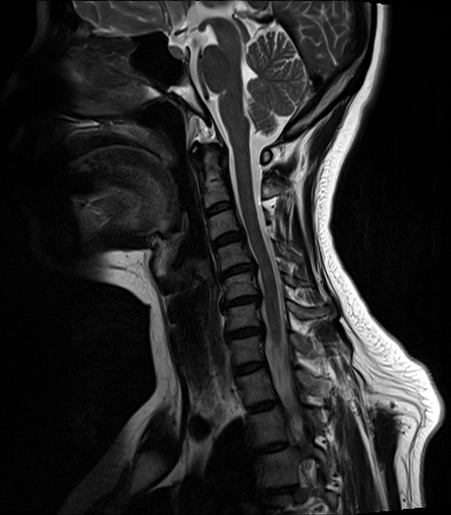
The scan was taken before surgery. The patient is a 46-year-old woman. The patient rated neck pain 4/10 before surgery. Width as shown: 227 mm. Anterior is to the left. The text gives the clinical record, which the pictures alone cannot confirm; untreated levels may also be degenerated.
T2-weighted MRI in the sagittal plane of the cervical spine. Diagnosis: cervical spondylosis. Surgery treated C4/C5 and C5/C6.